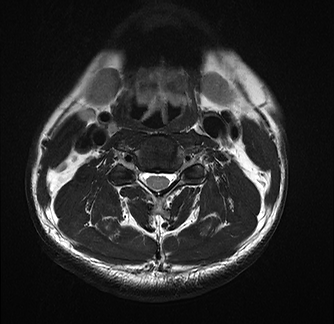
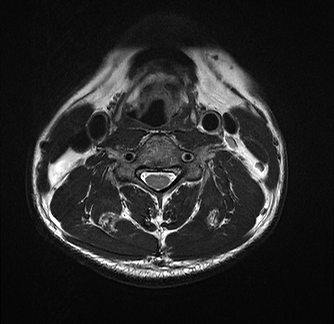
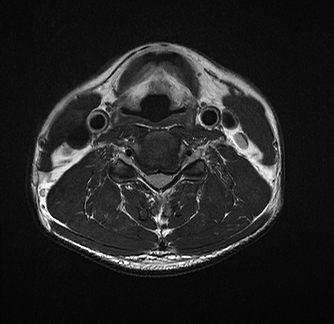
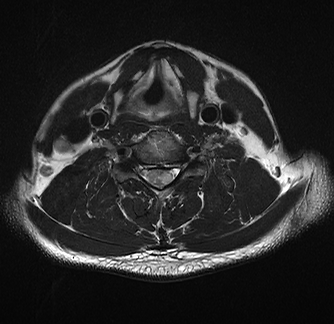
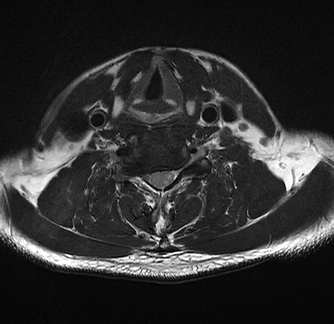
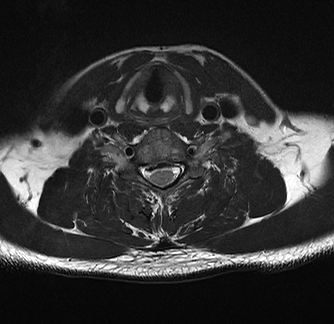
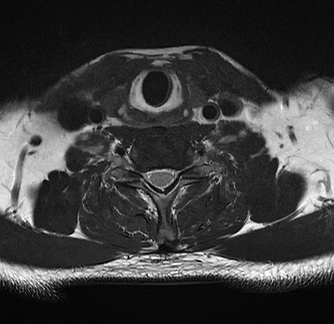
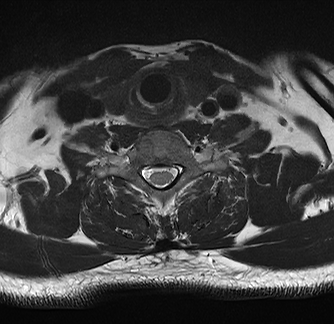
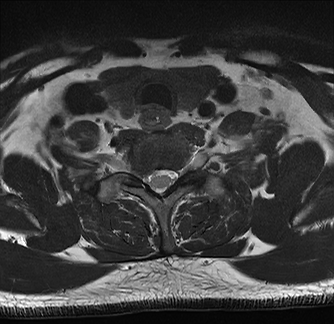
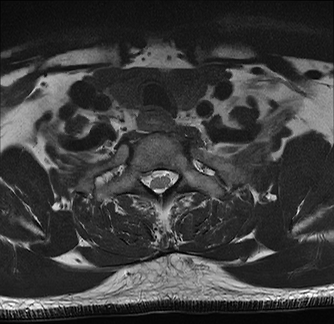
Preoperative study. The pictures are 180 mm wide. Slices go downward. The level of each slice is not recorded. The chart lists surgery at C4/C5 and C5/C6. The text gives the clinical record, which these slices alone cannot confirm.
Cervical spine, axial T2-weighted MRI. Diagnosis: cervical spondylotic myeloradiculopathy. Treatment: anterior corpectomy and fusion.